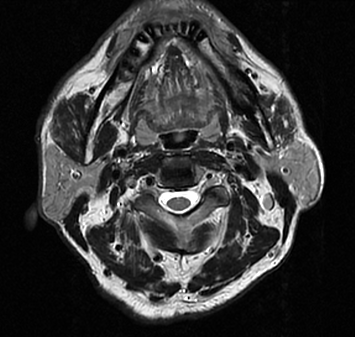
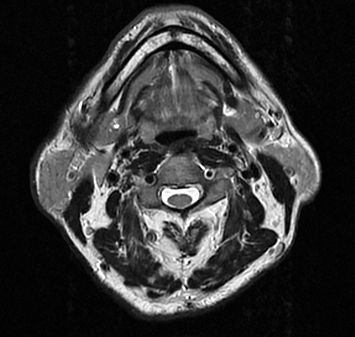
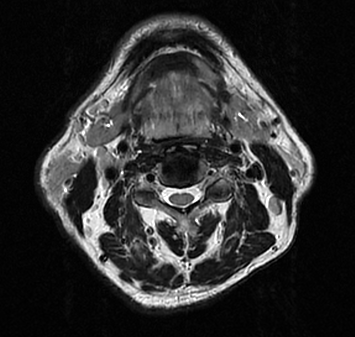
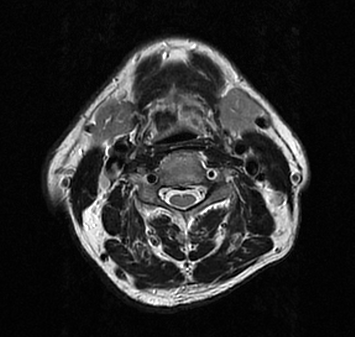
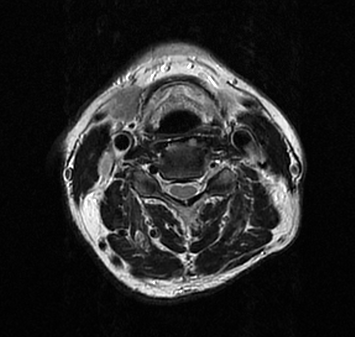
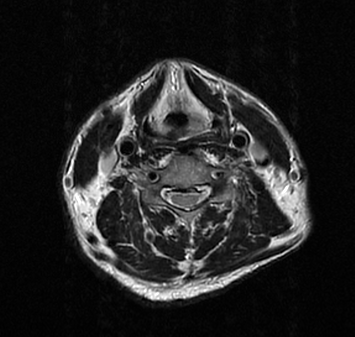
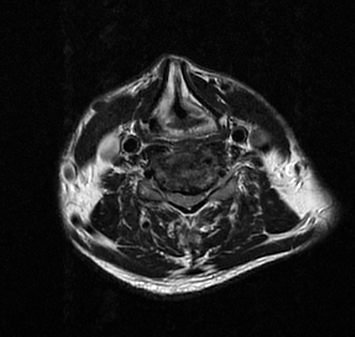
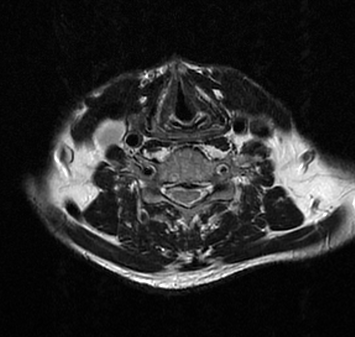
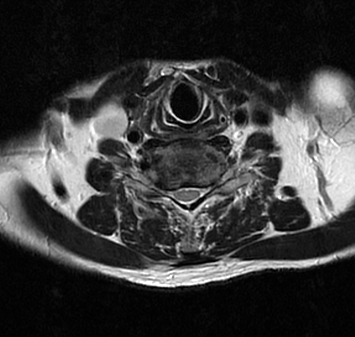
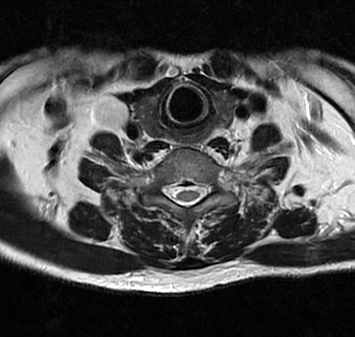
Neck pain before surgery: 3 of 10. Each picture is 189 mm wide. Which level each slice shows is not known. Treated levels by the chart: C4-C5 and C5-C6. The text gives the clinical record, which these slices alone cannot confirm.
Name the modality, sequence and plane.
Cervical spine, transverse T2 MRI.
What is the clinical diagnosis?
Cervical spondylosis.
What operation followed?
Treatment: anterior cervical corpectomy and fusion.